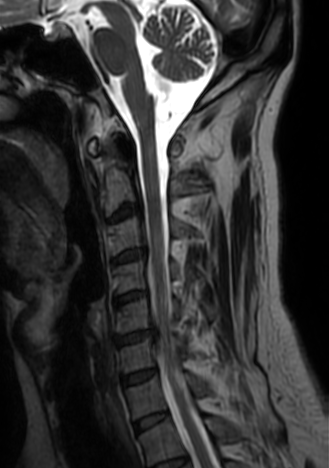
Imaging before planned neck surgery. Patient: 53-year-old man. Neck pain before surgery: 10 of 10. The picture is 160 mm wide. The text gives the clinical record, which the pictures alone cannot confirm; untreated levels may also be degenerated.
Sagittal T2 MRI of the cervical spine. The patient has spondylosis of the cervical spine. One disc level was treated: C5/C6. The patient went on to anterior cervical discectomy and fusion (ACDF) at C5/C6.